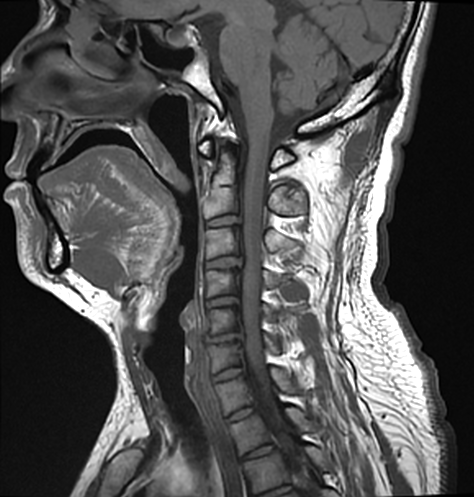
Image 1: sagittal T1 MRI.
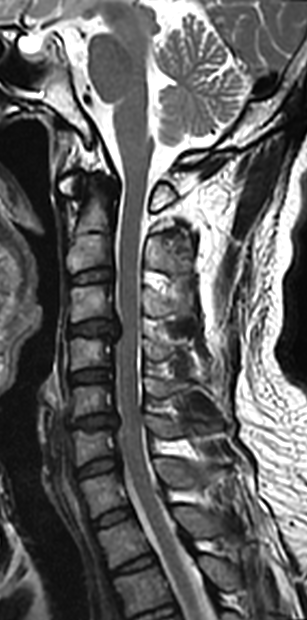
Image 2: T2-weighted MRI in the sagittal plane.
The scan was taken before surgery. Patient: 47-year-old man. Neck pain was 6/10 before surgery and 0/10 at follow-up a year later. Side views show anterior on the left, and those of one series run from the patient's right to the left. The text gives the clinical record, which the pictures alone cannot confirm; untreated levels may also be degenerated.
- The patient has cervical spondylosis.
- Two disc levels were treated: C3-4 and C5-6.
- The patient went on to anterior discectomy and fusion at C3-4 and C5-6.